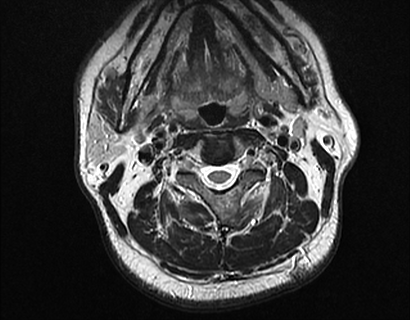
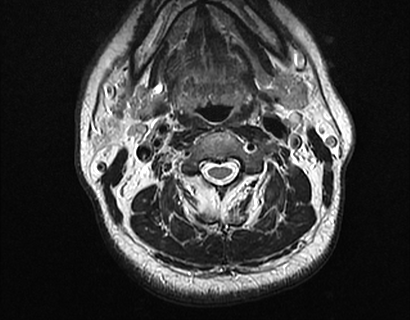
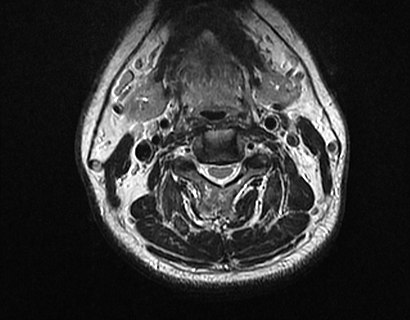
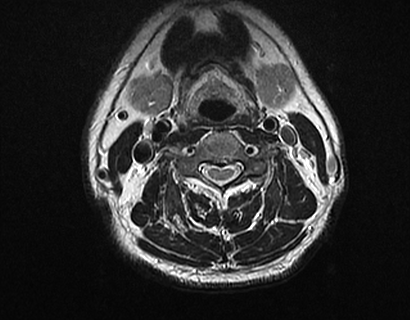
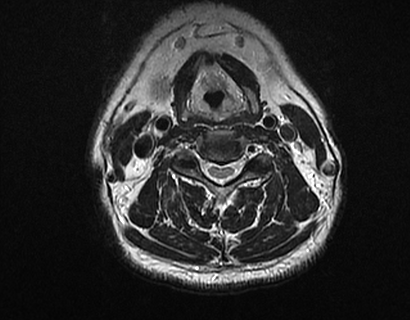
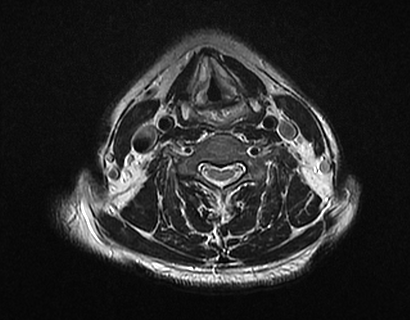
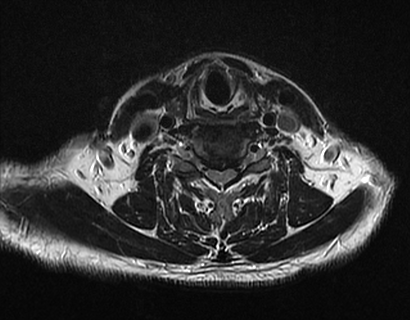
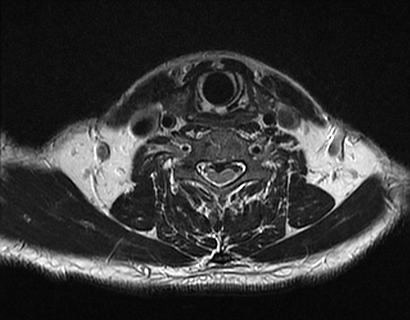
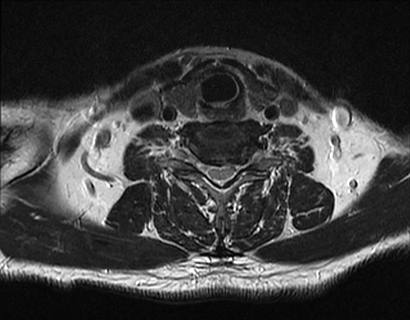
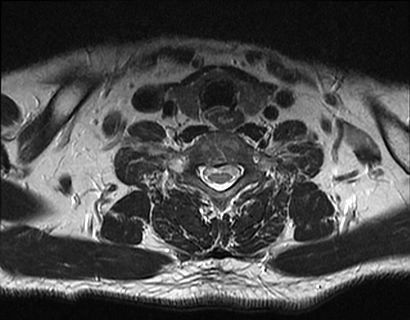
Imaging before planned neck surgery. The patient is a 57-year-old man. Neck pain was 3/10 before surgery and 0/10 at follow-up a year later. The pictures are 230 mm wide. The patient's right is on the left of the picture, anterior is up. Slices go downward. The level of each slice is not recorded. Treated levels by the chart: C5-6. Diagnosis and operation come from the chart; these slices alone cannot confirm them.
Study: Cervical spine, T2-weighted MRI in the axial plane.
Clinical diagnosis: spondylosis of the cervical spine.